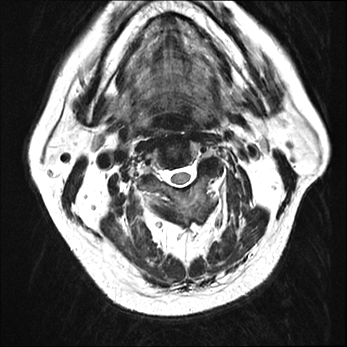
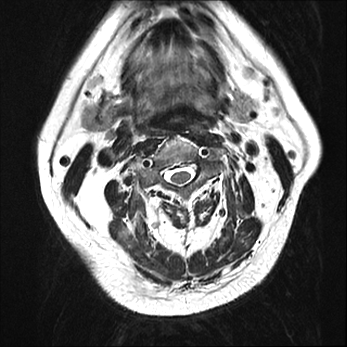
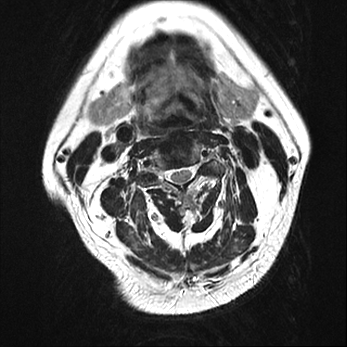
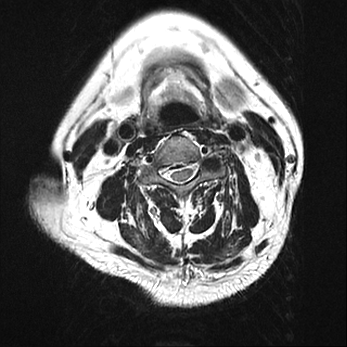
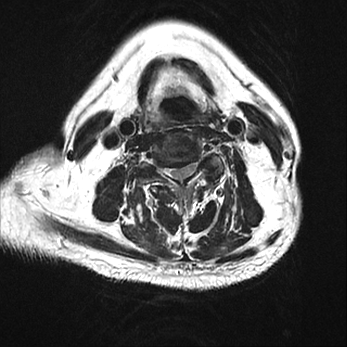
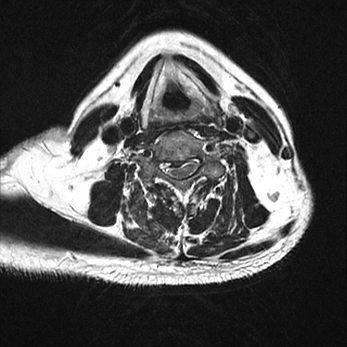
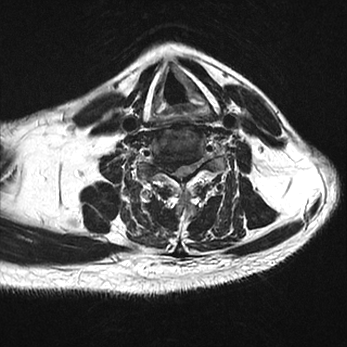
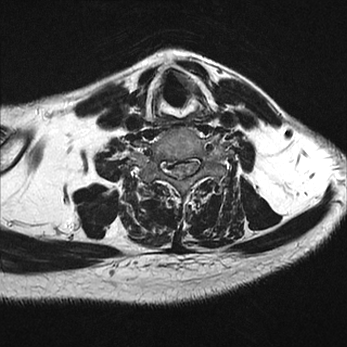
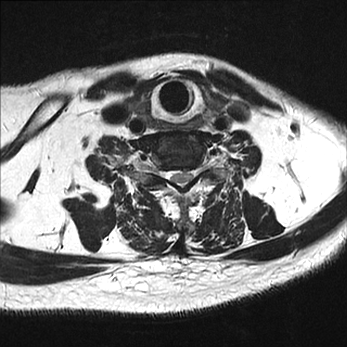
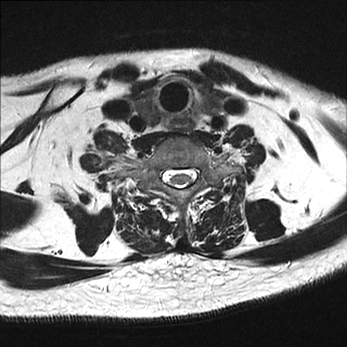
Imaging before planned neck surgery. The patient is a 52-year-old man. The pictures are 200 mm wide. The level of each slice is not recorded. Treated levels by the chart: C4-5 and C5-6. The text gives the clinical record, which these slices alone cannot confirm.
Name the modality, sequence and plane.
This is a transverse T2 MRI of the neck.
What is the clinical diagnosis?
Symptomatic cervical spondylosis.
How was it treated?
Treatment: anterior cervical discectomy and fusion.